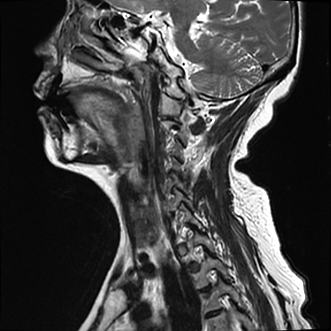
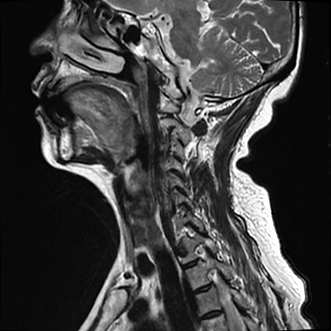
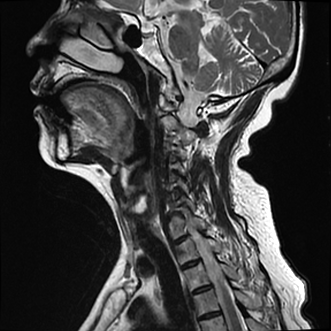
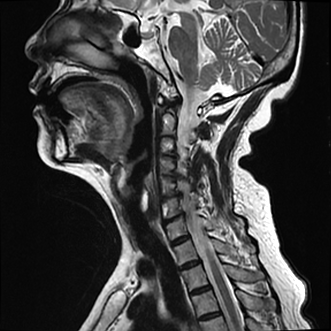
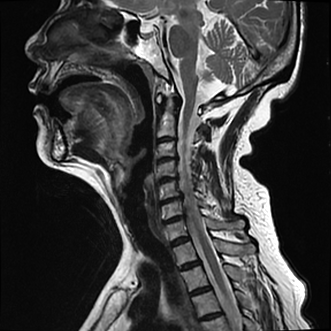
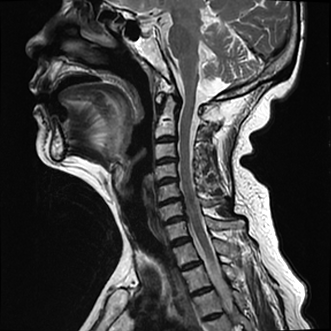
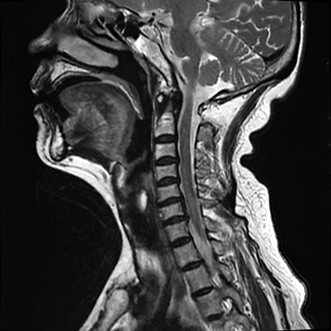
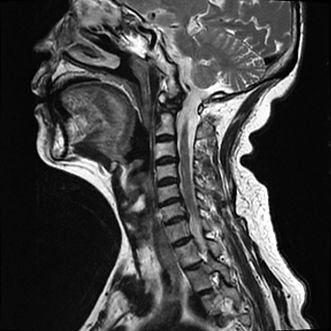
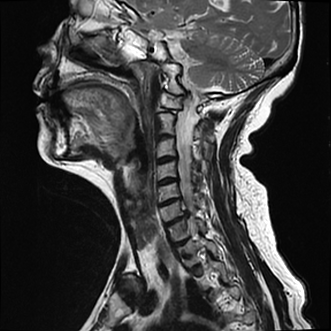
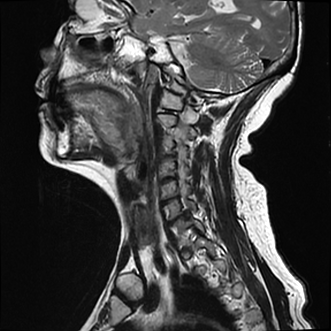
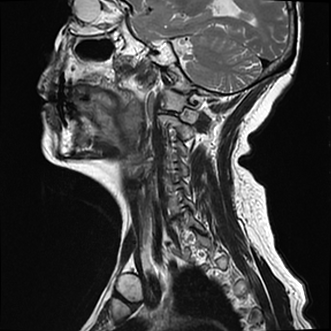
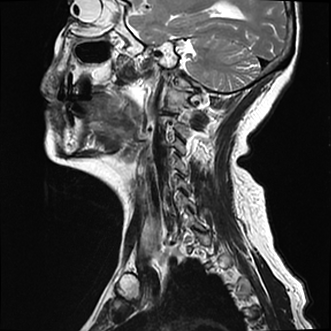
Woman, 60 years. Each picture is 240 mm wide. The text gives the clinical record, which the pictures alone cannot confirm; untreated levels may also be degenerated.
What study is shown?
Cervical spine, sagittal T2 MRI.
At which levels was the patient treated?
C5-6 and C6-7.
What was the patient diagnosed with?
Symptomatic cervical spondylosis.
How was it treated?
Treatment: ACDF, C5-6 and C6-7.